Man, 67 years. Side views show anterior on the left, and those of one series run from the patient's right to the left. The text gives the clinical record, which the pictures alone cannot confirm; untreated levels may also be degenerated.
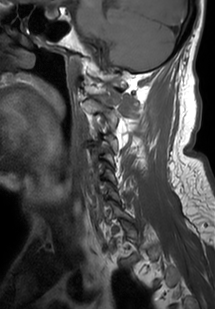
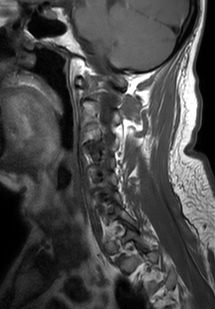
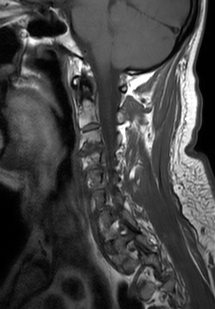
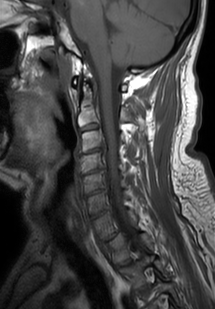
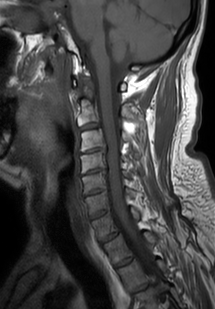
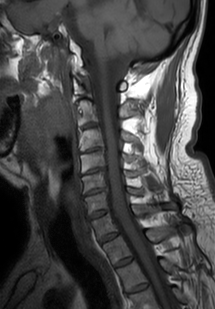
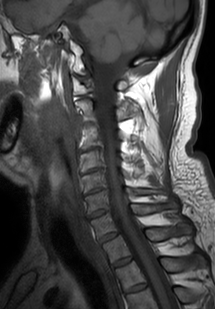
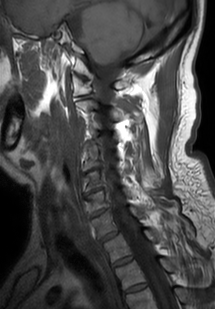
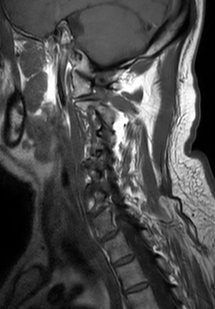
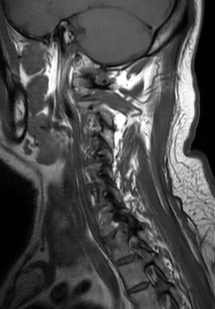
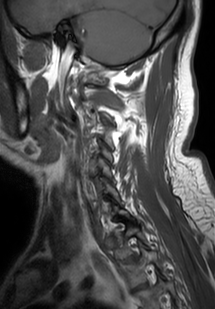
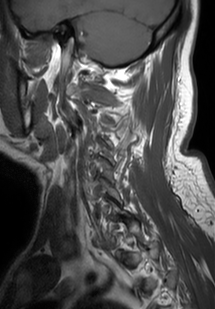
Images 1 to 12: sagittal T1-weighted MRI.
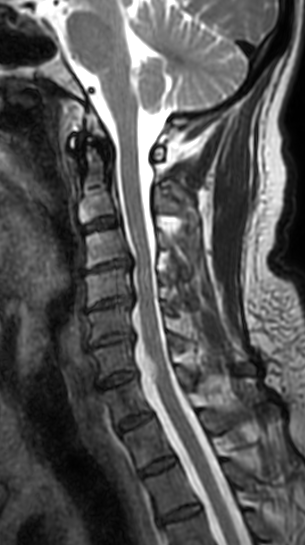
Image 13: T2-weighted MRI in the sagittal plane.
Diagnosis: spondylosis of the cervical spine. Surgery treated C4-5 and C5-6. Surgery was anterior cervical discectomy and fusion (ACDF) at C4-5 and C5-6.